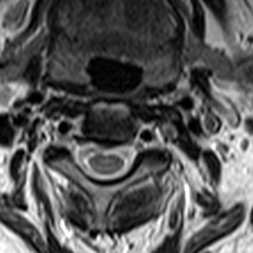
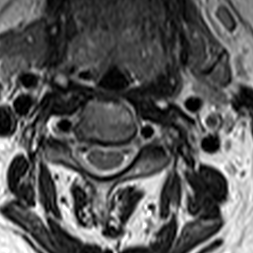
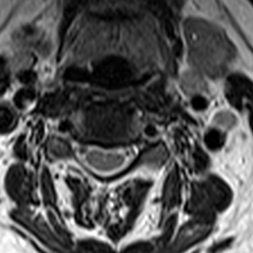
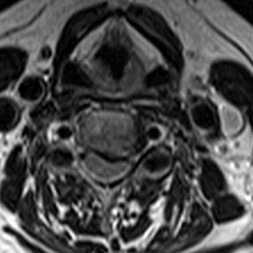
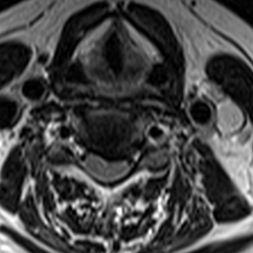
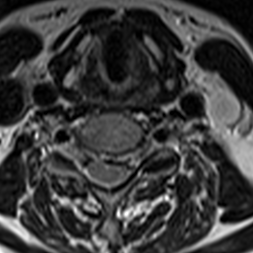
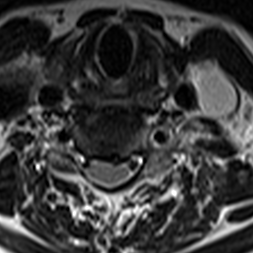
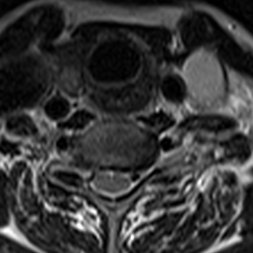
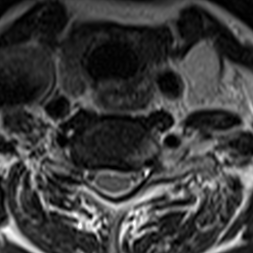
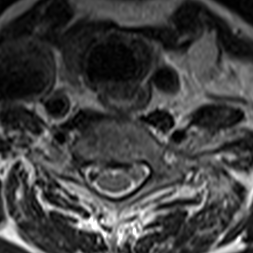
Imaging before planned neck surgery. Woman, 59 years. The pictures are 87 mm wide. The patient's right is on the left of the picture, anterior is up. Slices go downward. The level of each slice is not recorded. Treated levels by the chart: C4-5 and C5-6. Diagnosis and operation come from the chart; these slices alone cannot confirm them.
Cervical spine, T2-weighted MRI in the axial plane. The clinical diagnosis was cervical spondylosis. Surgery was anterior discectomy and fusion.